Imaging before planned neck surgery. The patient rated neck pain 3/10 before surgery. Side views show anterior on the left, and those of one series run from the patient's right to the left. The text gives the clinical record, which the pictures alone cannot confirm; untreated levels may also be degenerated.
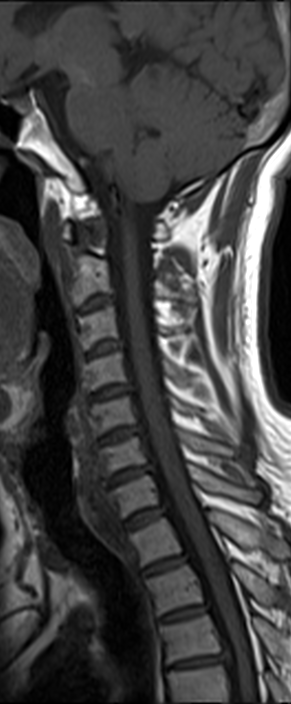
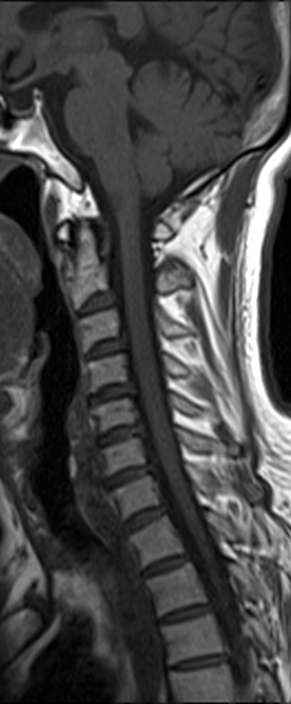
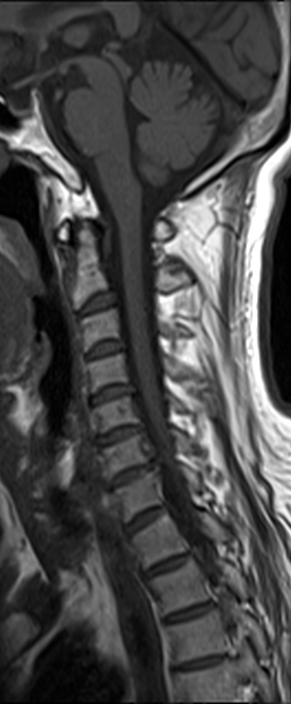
Images 1 to 3: sagittal T1-weighted MRI.
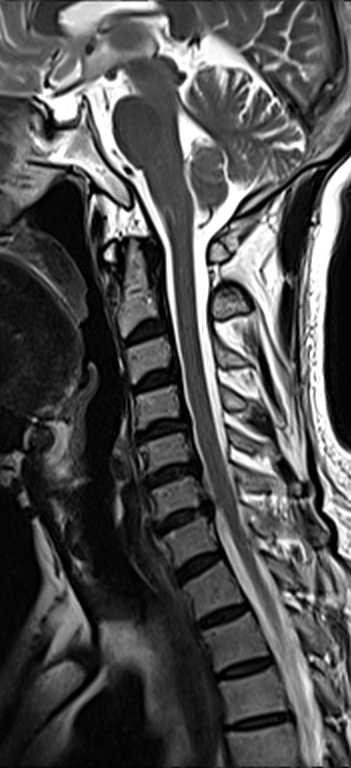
Image 4: sagittal T2 MRI.
Clinical diagnosis: spondylosis of the cervical spine. Surgery treated C5-6 and C6-7. Surgery was anterior cervical discectomy and fusion (ACDF) at C5-6 and C6-7.